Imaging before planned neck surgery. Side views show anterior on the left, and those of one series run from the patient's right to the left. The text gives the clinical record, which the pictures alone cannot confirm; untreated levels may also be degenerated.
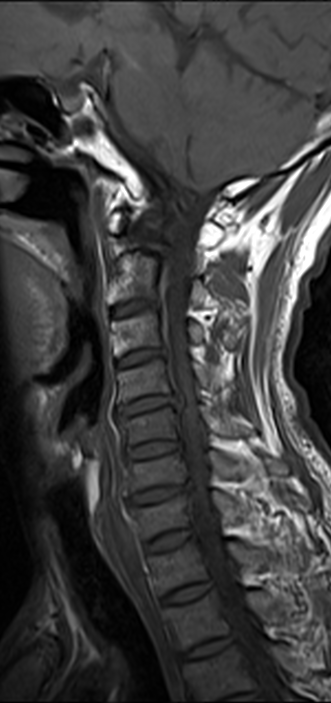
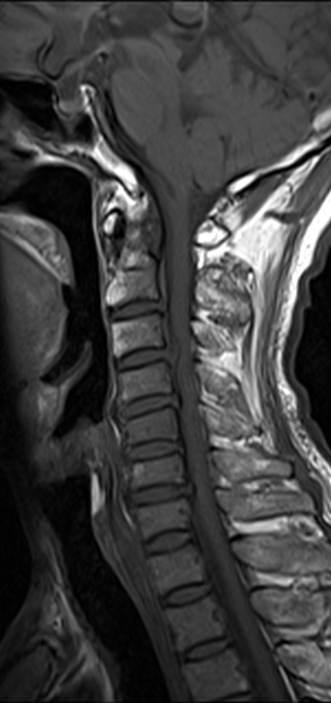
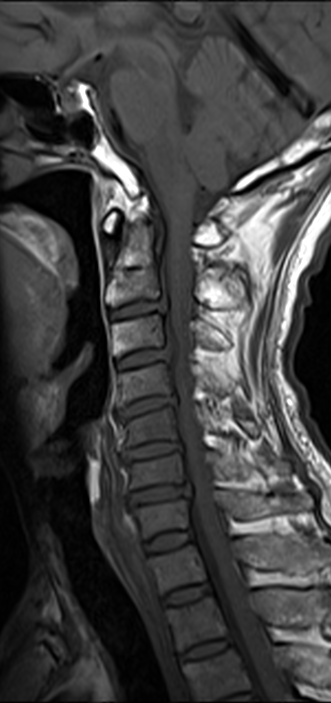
Images 1 to 3: sagittal T1 MRI.
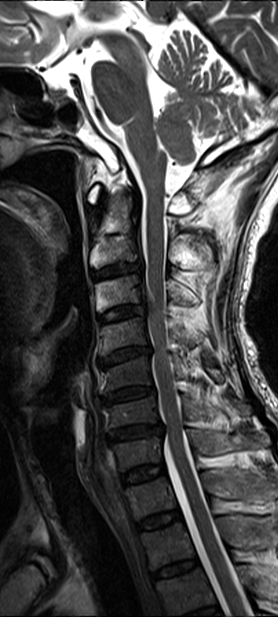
Image 4: sagittal T2 MRI.
Diagnosis: cervical spondylosis. Surgery treated C3/C4 and C4/C5. Surgery was anterior discectomy and fusion at C3/C4 and C4/C5.